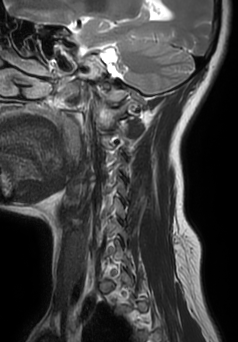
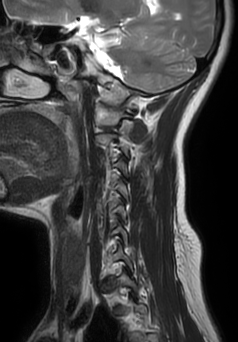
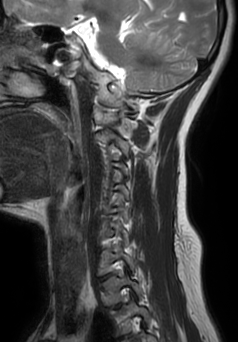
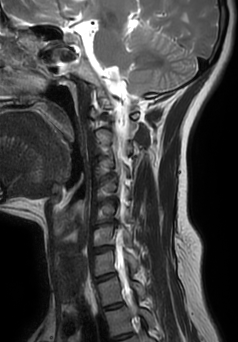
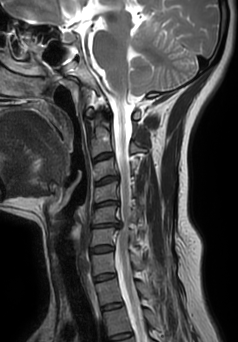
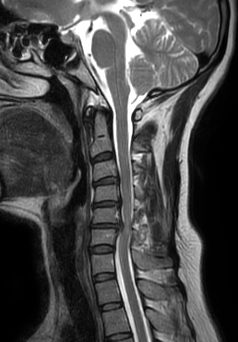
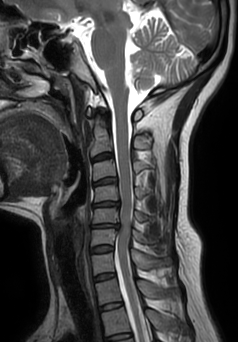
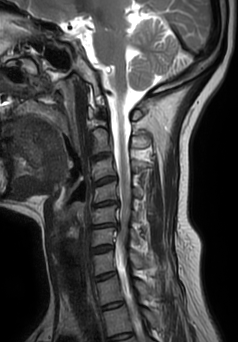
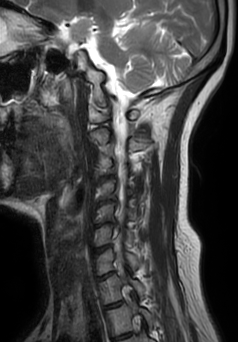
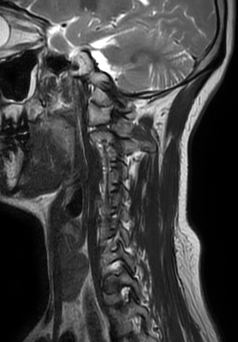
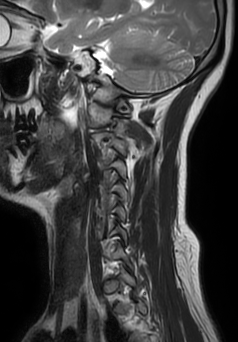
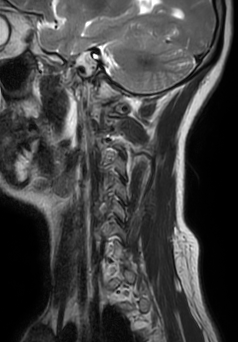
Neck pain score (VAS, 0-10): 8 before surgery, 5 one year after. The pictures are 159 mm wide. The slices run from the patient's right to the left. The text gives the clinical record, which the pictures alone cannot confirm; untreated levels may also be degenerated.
Study: This is a sagittal T2-weighted MRI of the neck.
The patient has mixed cervical spondylotic myelopathy and radiculopathy. The treated levels are C4-C5 and C5-C6. The patient went on to anterior cervical discectomy and fusion (ACDF) at C4-C5 and C5-C6.